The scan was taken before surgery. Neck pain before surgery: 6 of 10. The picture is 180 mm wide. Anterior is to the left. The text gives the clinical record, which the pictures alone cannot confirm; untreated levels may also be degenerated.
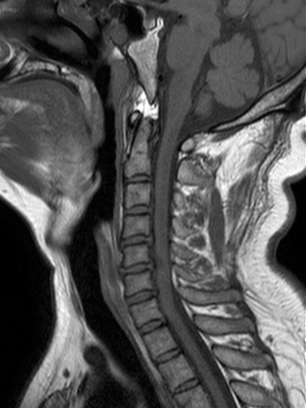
This is a T1-weighted MRI in the sagittal plane of the neck. The clinical diagnosis was spondylosis of the cervical spine. The treated level is C5-6. Treatment: anterior discectomy and fusion, C5-6.